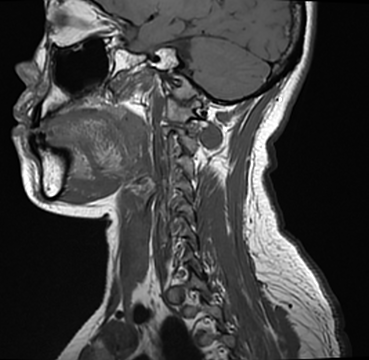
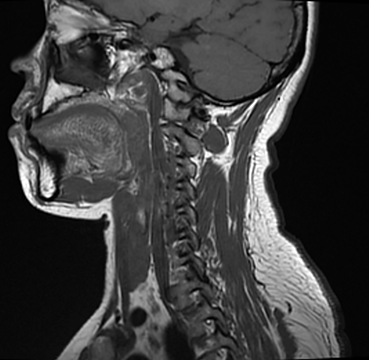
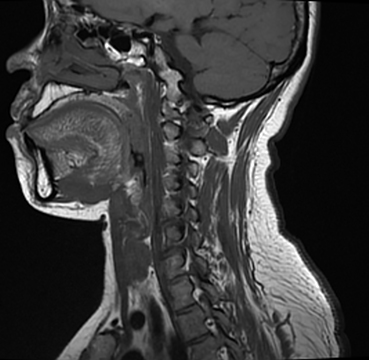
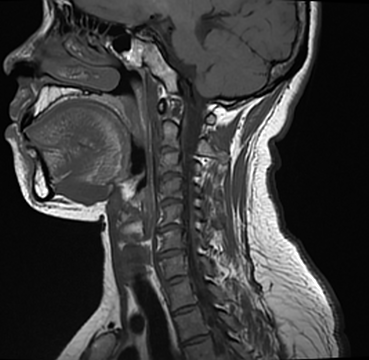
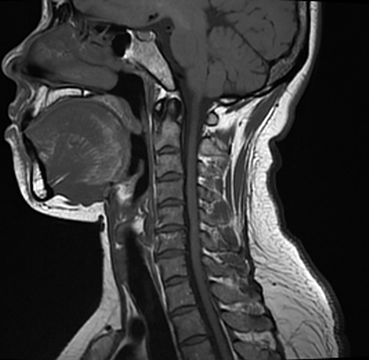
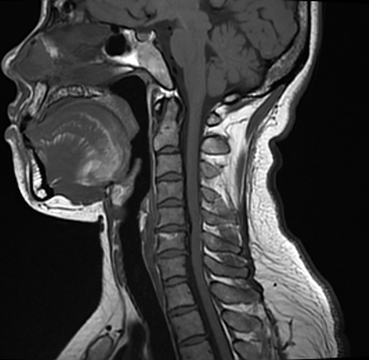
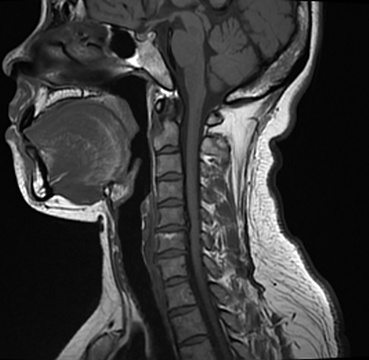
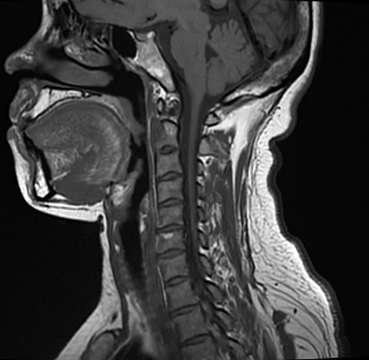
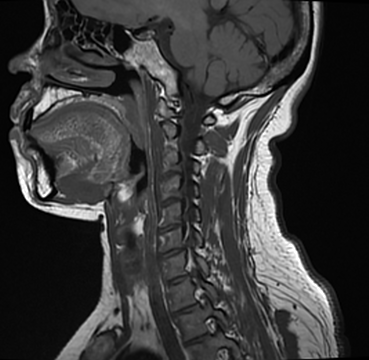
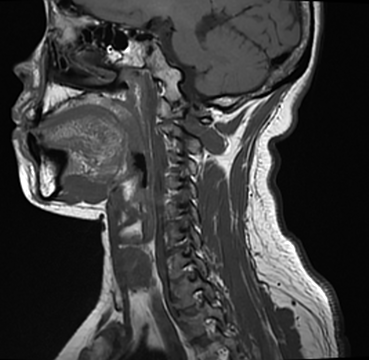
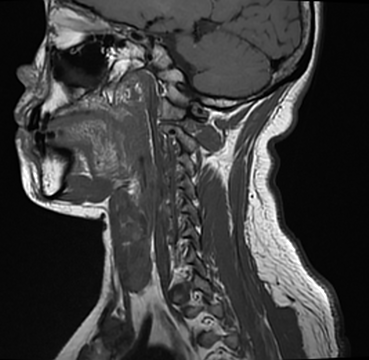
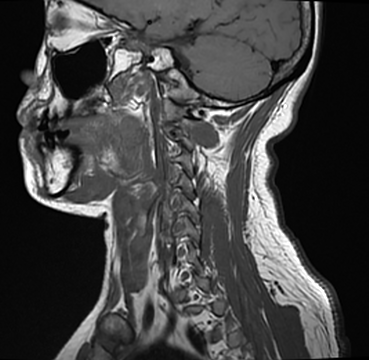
Images 1 to 12: sagittal T1 MRI.
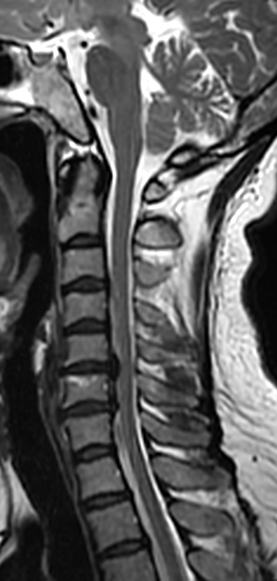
Image 13: T2-weighted MRI in the sagittal plane.
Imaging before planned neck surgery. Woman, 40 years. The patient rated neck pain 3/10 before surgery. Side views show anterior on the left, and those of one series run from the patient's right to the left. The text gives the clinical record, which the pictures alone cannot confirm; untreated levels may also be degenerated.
- The patient has symptomatic cervical spondylosis.
- Two disc levels were treated: C5-6 and C6-7.
- Treatment: anterior discectomy and fusion, C5-6 and C6-7.